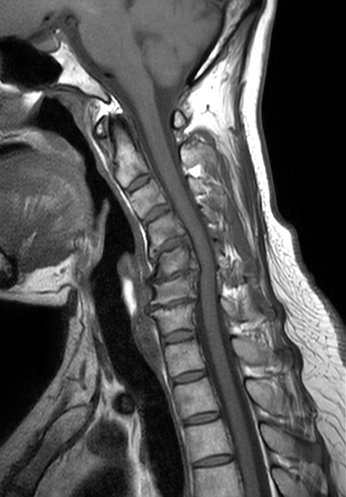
Image 1: sagittal T1 MRI.
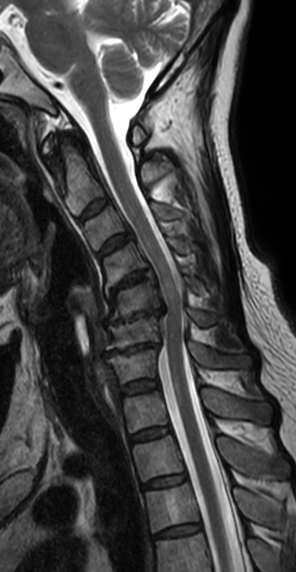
Image 2: sagittal T2 MRI.
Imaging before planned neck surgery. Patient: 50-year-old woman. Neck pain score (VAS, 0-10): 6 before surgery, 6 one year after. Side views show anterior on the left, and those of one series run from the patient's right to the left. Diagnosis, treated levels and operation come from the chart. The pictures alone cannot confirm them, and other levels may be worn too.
The clinical diagnosis was spondylosis of the cervical spine. Surgery treated C4/C5 and C5/C6. The patient went on to ACCF of C5, which treats C4/C5 and C5/C6.